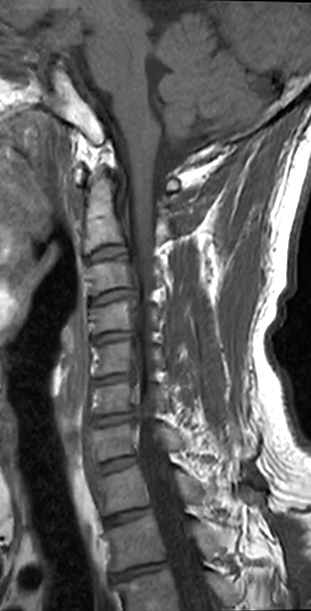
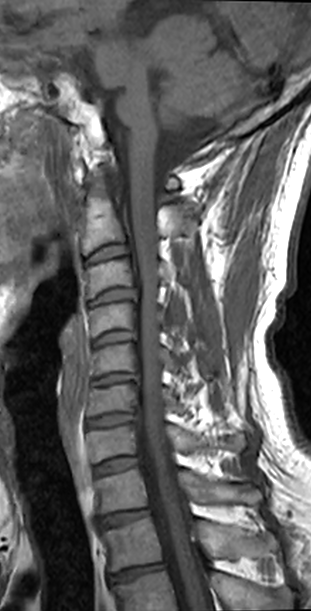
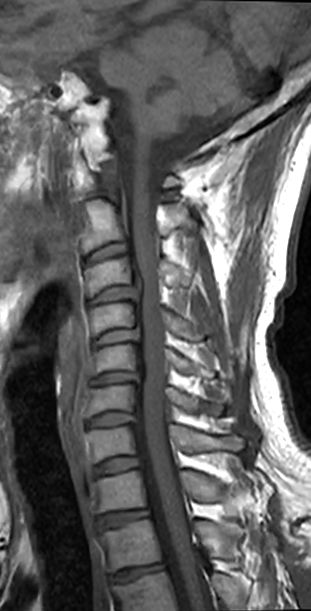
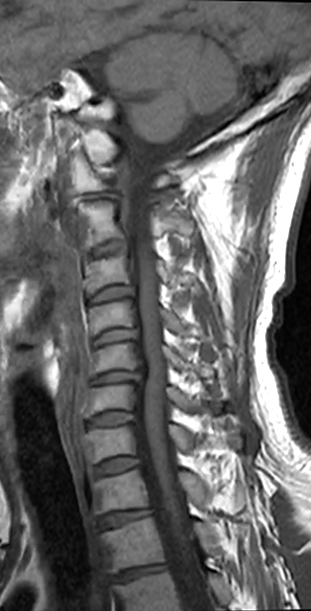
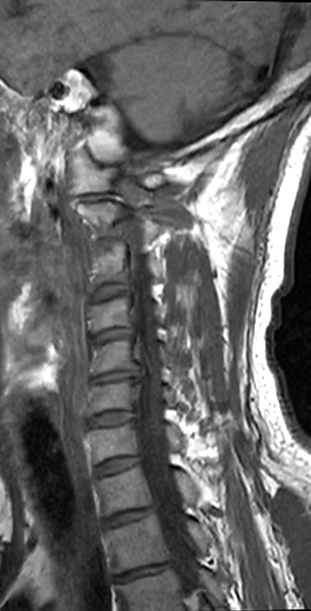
Images 1 to 5: sagittal T1-weighted MRI.
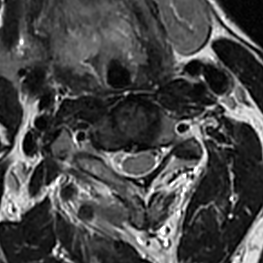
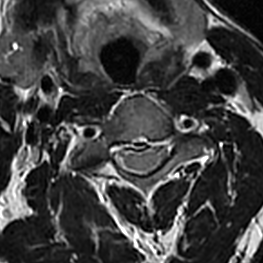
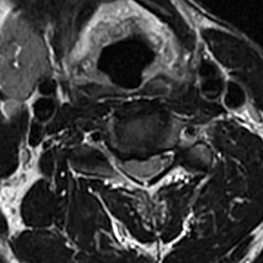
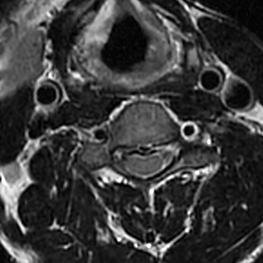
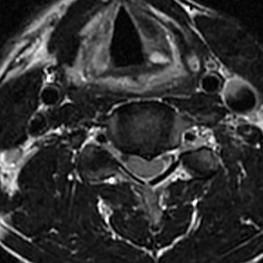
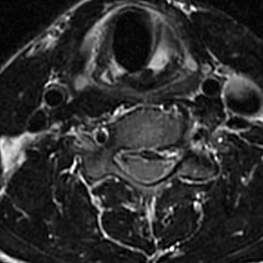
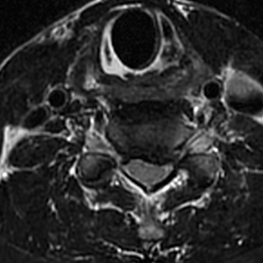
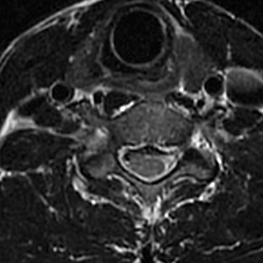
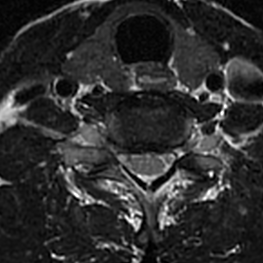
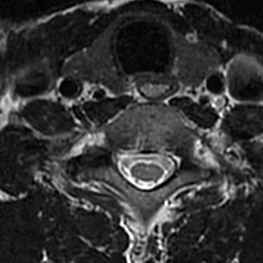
Images 6 to 15: T2-weighted MRI in the axial plane.
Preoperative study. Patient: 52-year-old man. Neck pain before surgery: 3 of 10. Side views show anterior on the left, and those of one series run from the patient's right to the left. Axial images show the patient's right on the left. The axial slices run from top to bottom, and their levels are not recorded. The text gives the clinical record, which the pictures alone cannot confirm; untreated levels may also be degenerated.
The patient has symptomatic cervical spondylosis. One disc level was treated: C5-C6. Surgery was ACDF at C5-C6.